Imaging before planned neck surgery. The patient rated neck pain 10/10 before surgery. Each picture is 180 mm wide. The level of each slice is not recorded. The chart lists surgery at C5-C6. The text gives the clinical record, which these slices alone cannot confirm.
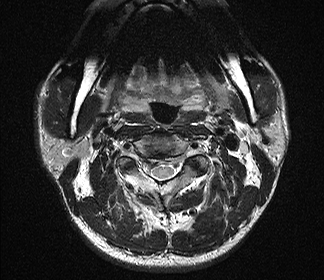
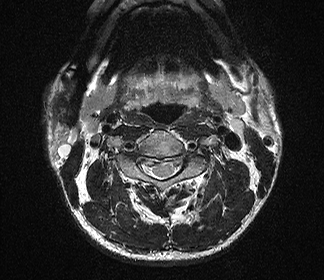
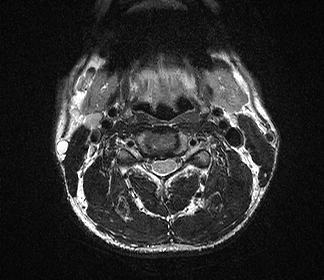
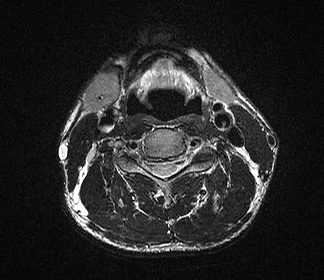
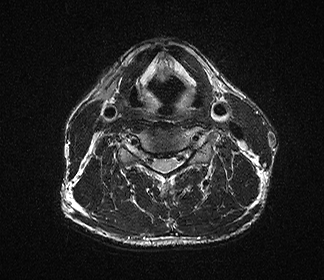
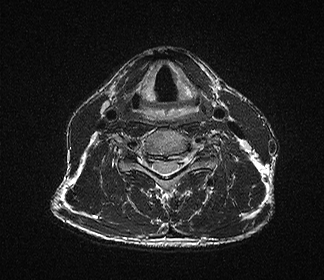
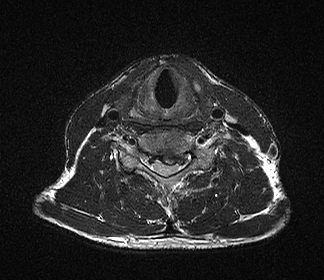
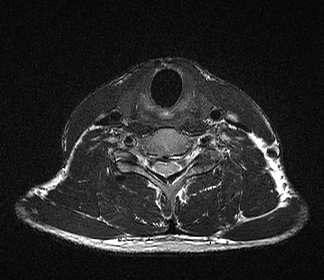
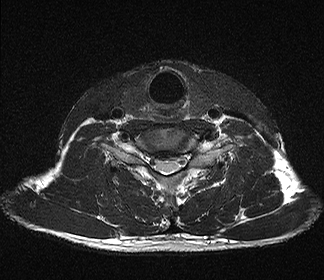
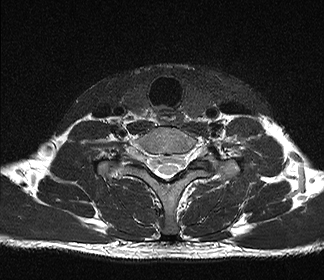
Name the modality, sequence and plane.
Cervical spine, transverse T2 MRI.
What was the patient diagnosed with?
Cervical spondylosis.
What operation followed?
The patient went on to anterior cervical discectomy and fusion.